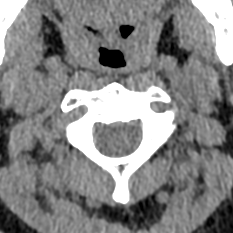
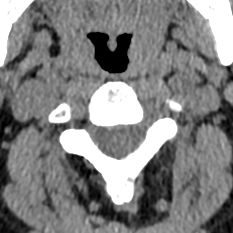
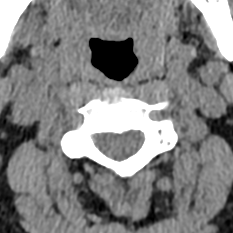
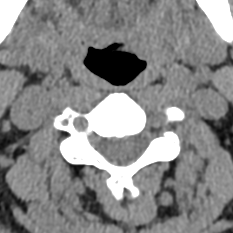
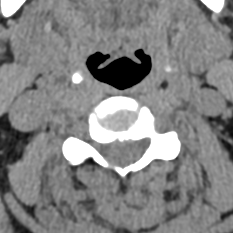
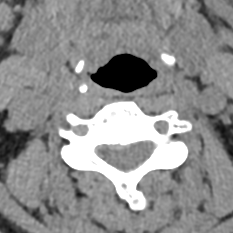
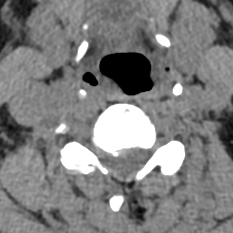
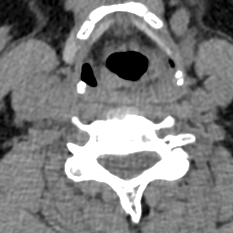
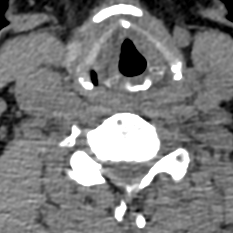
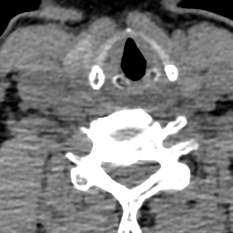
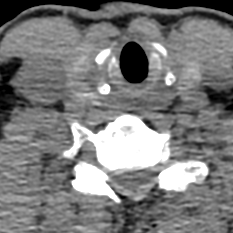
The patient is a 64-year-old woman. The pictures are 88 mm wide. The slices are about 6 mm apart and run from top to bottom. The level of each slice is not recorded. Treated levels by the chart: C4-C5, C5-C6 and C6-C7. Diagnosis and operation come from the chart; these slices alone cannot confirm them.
Axial CT in a soft-tissue window of the cervical spine. Diagnosis: spondylosis of the cervical spine. The patient went on to anterior discectomy and fusion.